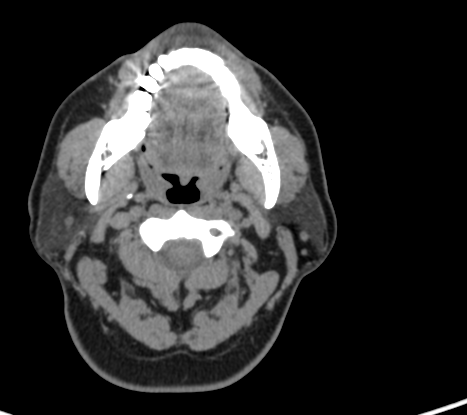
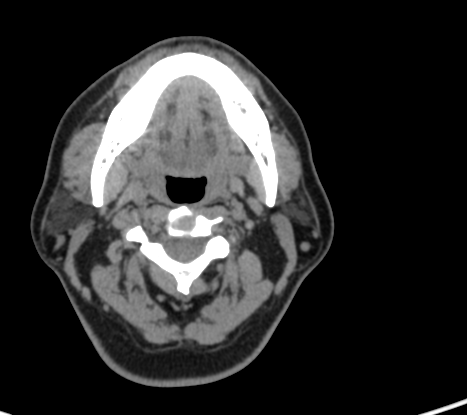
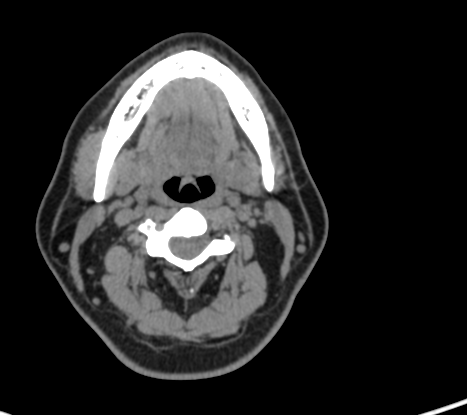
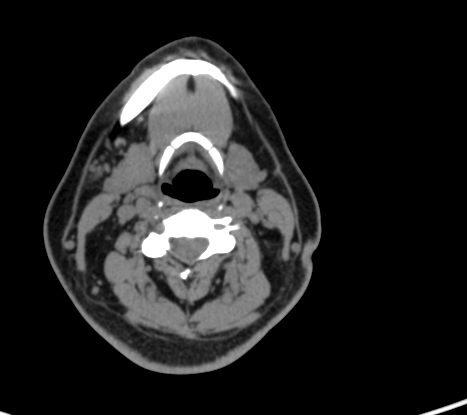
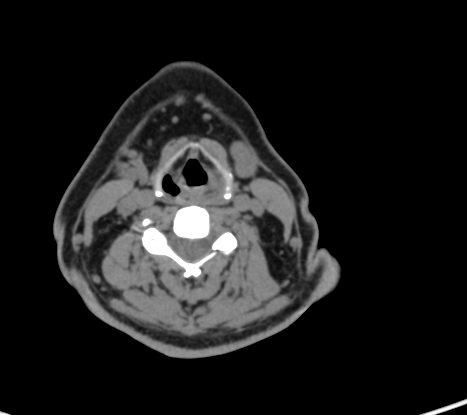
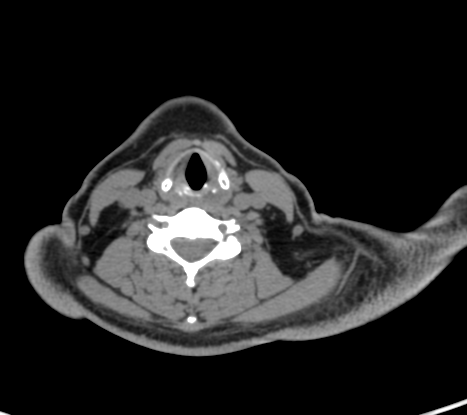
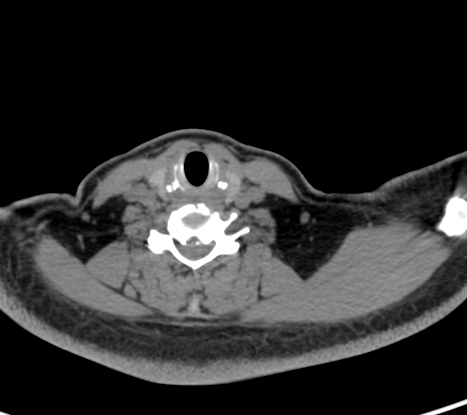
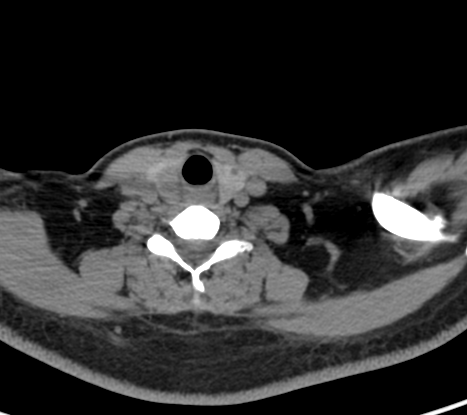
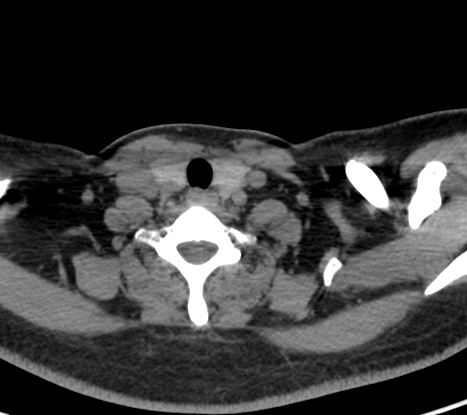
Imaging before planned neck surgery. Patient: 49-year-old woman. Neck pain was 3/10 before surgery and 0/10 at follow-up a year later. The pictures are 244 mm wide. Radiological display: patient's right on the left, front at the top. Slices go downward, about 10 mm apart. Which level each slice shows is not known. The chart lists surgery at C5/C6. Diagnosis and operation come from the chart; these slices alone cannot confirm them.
- Axial CT in a soft-tissue window of the cervical spine.
- Clinical diagnosis: spondylosis of the cervical spine.
- Treatment: anterior cervical discectomy and fusion.